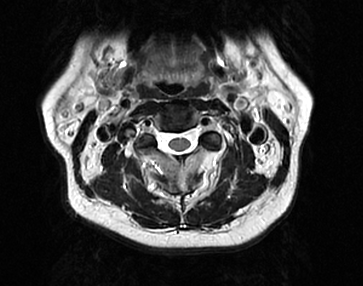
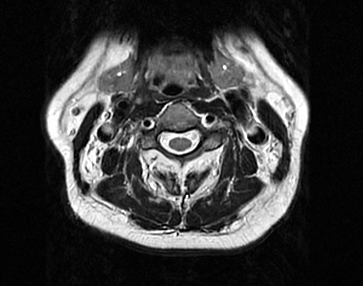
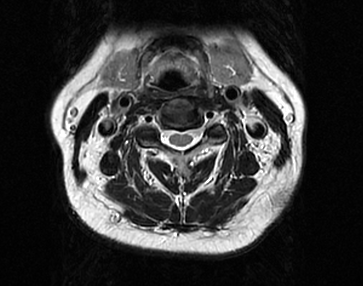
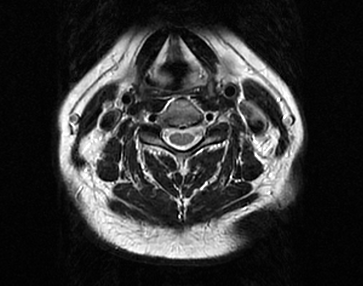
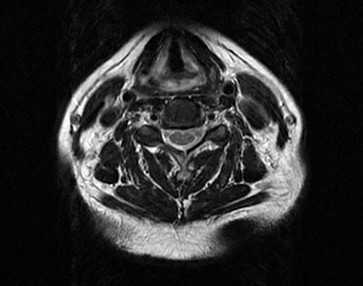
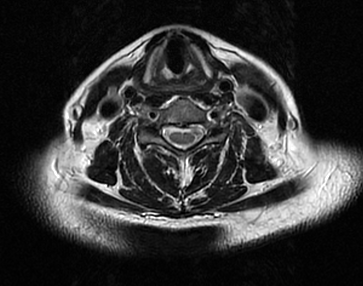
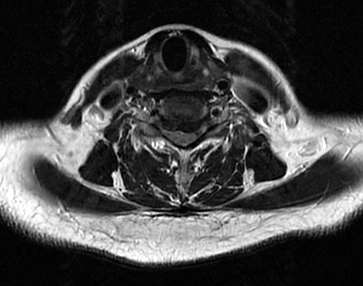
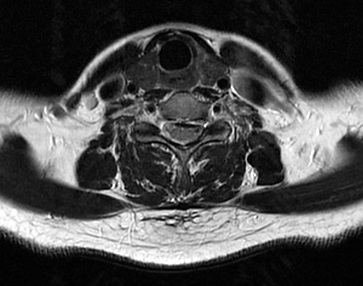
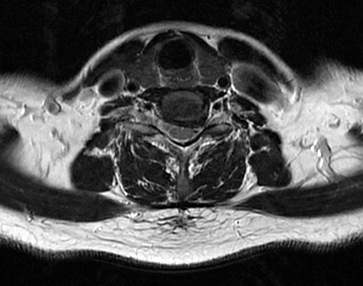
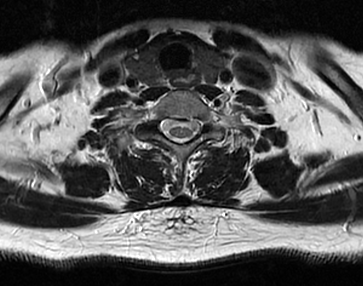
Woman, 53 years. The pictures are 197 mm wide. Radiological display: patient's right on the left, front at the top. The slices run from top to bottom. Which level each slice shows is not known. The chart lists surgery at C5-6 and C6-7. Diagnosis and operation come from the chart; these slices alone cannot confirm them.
Study: Cervical spine, T2-weighted MRI in the axial plane.
Diagnosis: symptomatic cervical spondylosis. Surgery was anterior cervical discectomy and fusion (ACDF).